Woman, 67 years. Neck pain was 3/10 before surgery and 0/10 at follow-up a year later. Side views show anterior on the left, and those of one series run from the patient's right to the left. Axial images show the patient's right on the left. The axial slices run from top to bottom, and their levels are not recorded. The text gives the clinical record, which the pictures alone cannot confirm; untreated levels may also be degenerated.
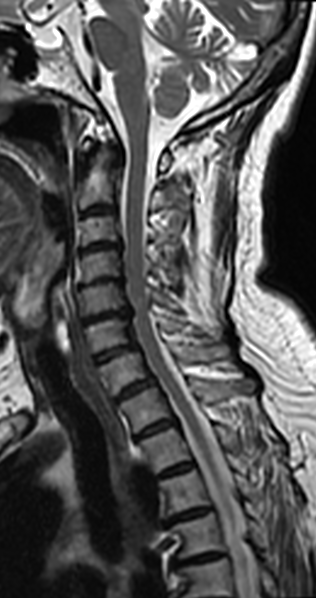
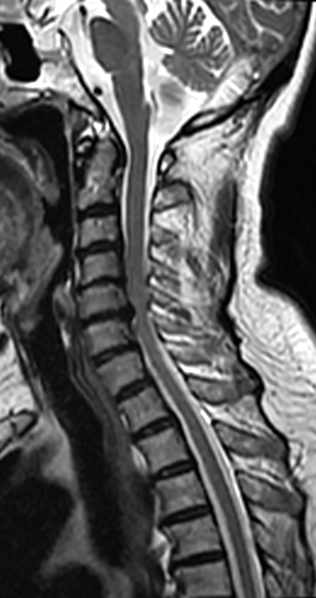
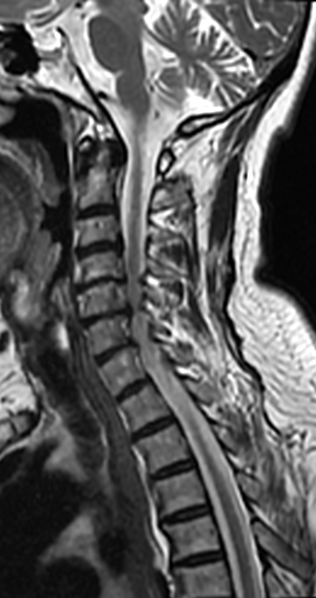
Images 1 to 3: sagittal T2-weighted MRI.
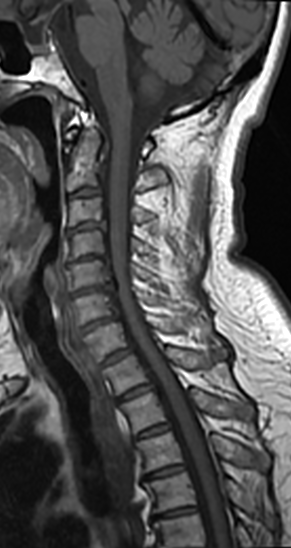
Image 4: T1-weighted MRI in the sagittal plane.
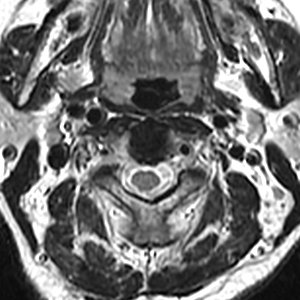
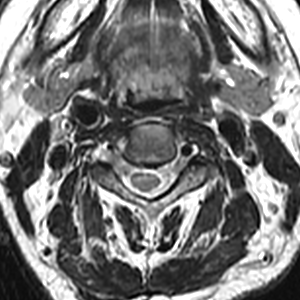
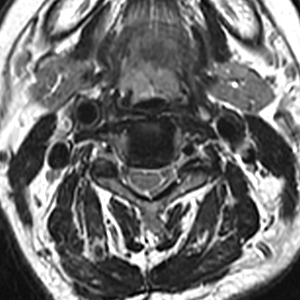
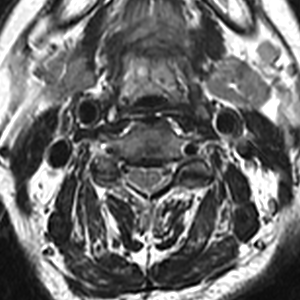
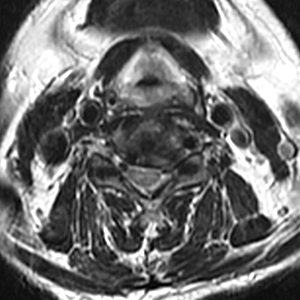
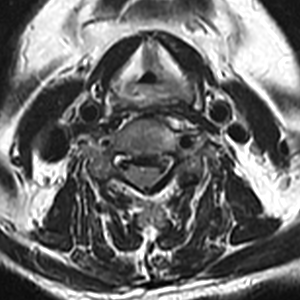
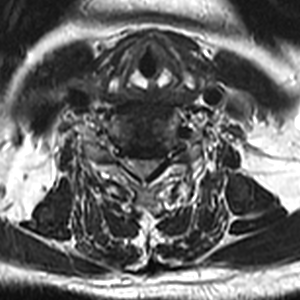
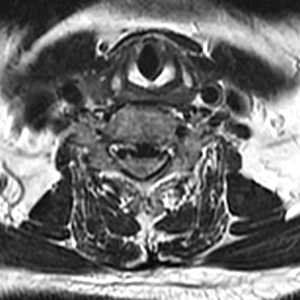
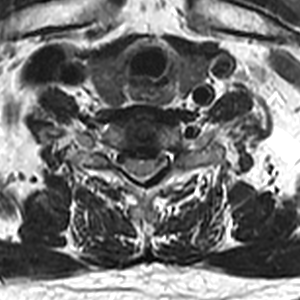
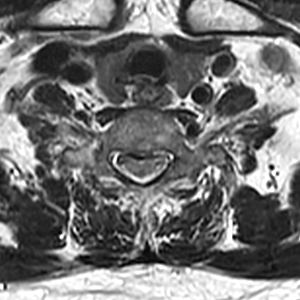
Images 5 to 14: transverse T2 MRI.
- The clinical diagnosis was mixed cervical spondylotic myelopathy and radiculopathy.
- Surgery treated C4-5 and C5-6.